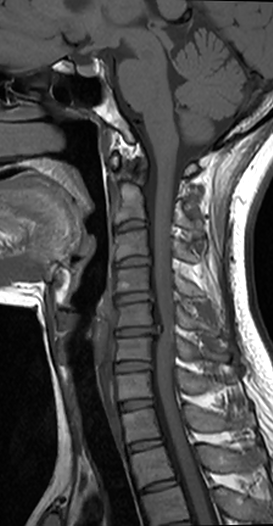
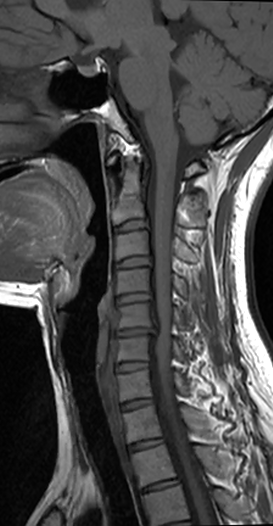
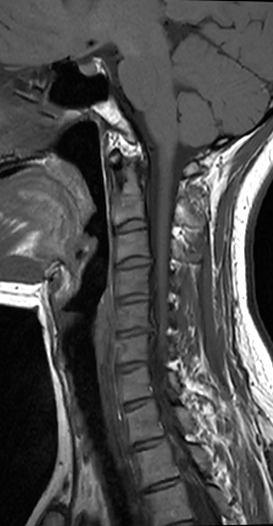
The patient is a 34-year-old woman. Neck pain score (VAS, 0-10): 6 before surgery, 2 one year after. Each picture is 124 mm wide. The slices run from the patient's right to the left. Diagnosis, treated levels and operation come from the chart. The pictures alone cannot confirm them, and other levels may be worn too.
Sagittal T1 MRI of the cervical spine. The patient has cervical spondylotic myeloradiculopathy. The level chosen for surgery is C5-C6. Surgery was anterior cervical discectomy and fusion at C5-C6.